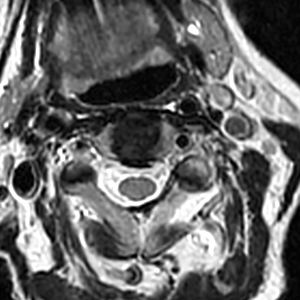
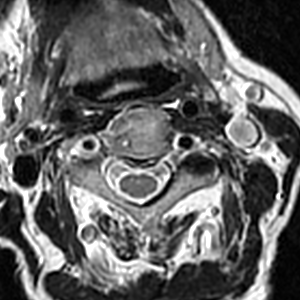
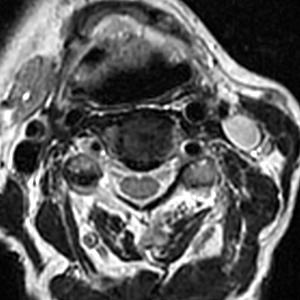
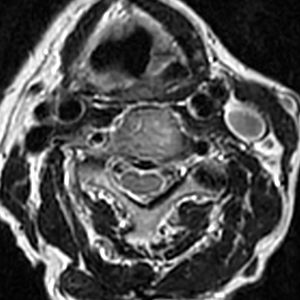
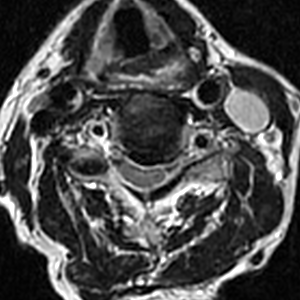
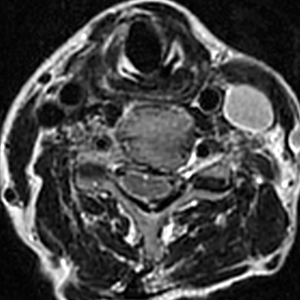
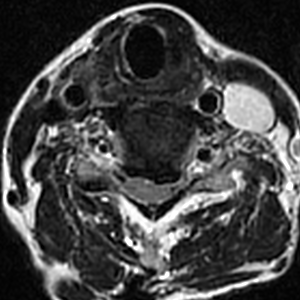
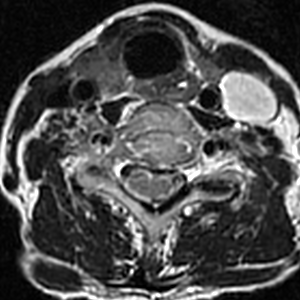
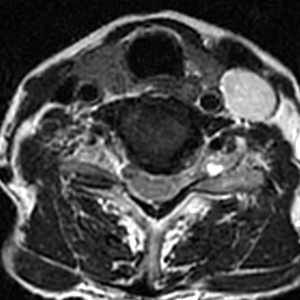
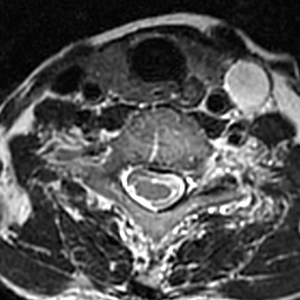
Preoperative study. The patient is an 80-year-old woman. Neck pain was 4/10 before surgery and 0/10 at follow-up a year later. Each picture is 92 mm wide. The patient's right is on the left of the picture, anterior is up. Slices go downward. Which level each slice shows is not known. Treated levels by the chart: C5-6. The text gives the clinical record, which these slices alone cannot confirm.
- This is an axial T2-weighted MRI of the neck.
- Clinical diagnosis: cervical spondylosis.
- The patient went on to anterior cervical discectomy and fusion.